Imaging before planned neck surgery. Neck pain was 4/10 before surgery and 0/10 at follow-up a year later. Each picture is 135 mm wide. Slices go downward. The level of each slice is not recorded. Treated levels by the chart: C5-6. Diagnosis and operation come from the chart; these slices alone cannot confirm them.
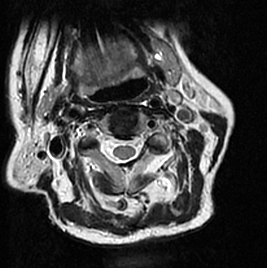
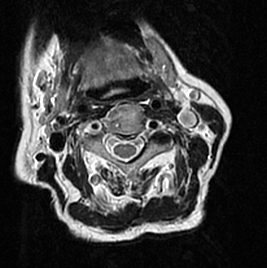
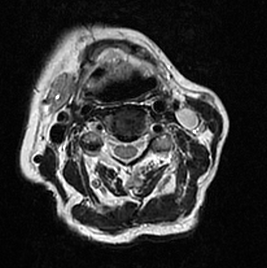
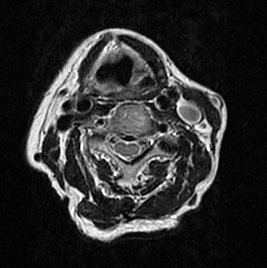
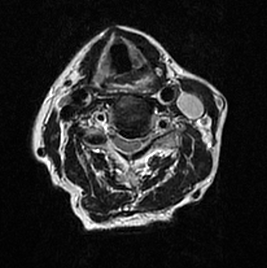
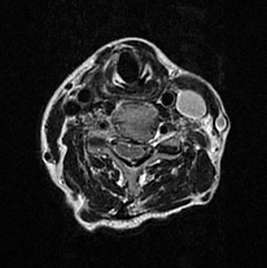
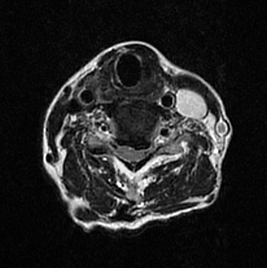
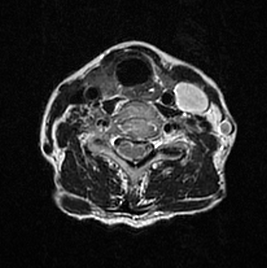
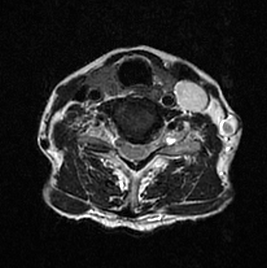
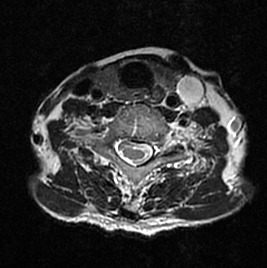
{"study": "T2-weighted MRI in the axial plane", "clinical_diagnosis": "spondylosis of the cervical spine", "operation": "ACDF"}